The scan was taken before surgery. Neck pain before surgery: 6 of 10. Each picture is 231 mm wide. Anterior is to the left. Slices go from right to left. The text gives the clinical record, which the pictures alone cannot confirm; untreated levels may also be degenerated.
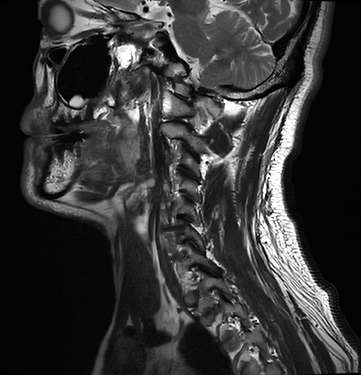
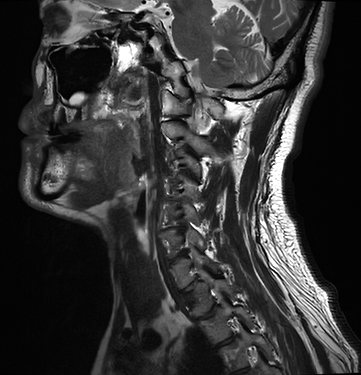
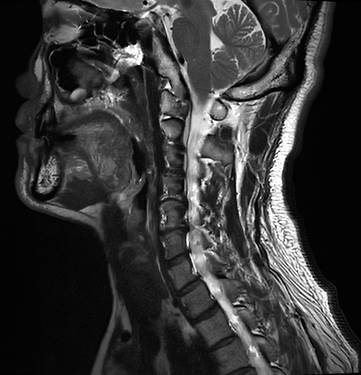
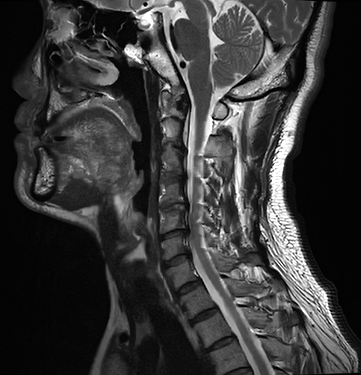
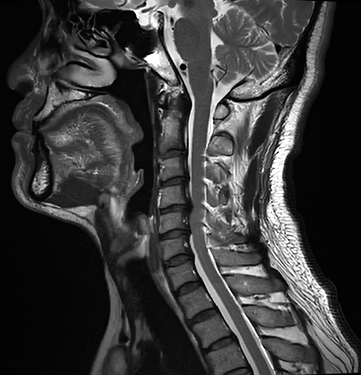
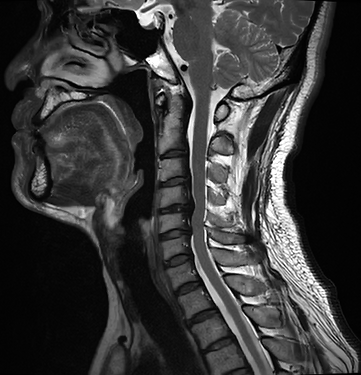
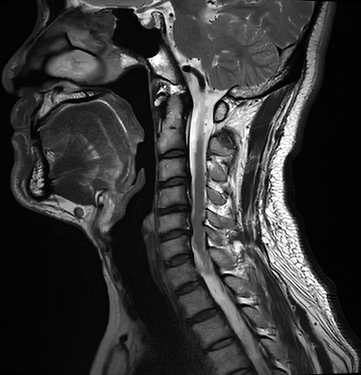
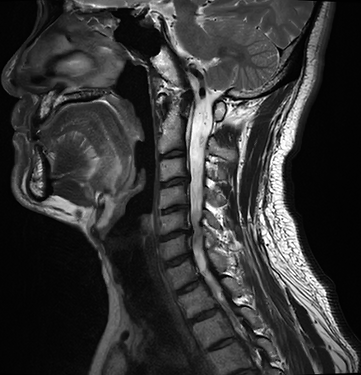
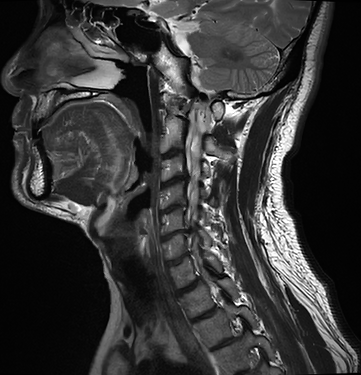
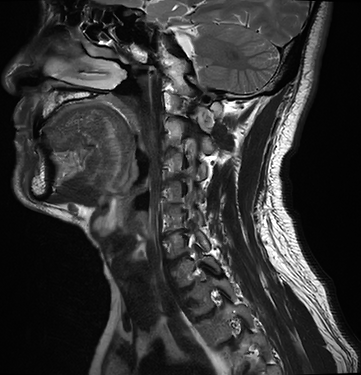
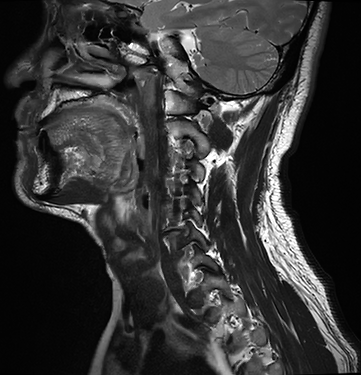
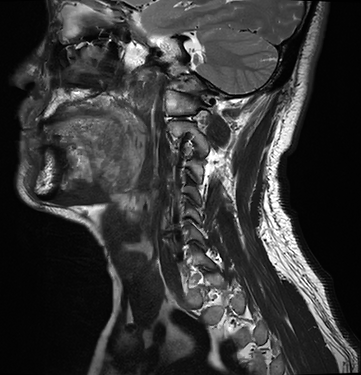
- Sagittal T2 MRI of the cervical spine.
- Clinical diagnosis: symptomatic cervical spondylosis.
- The levels chosen for surgery are C4-5 and C5-6.